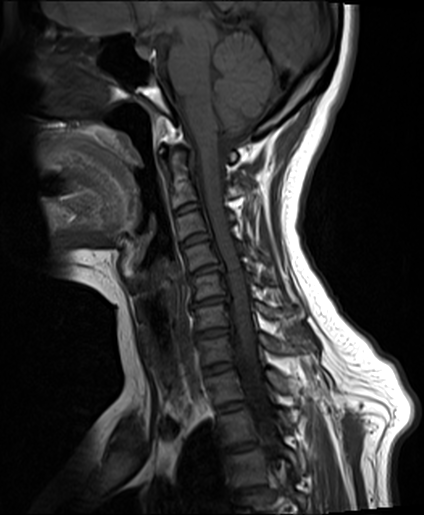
Image 1: T1-weighted MRI in the sagittal plane.
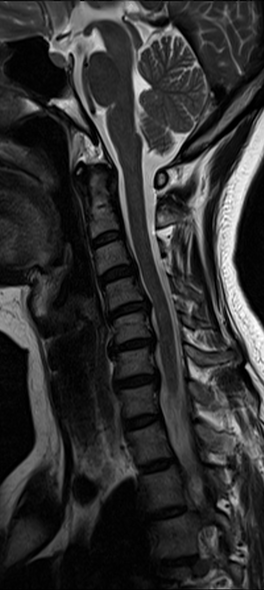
Image 2: sagittal T2-weighted MRI.
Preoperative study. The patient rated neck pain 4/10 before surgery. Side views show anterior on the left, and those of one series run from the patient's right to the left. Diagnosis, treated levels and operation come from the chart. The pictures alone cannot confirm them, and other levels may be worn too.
Clinical diagnosis: symptomatic cervical spondylosis. The treated levels are C4-5 and C5-6. The patient went on to anterior discectomy and fusion at C4-5 and C5-6.